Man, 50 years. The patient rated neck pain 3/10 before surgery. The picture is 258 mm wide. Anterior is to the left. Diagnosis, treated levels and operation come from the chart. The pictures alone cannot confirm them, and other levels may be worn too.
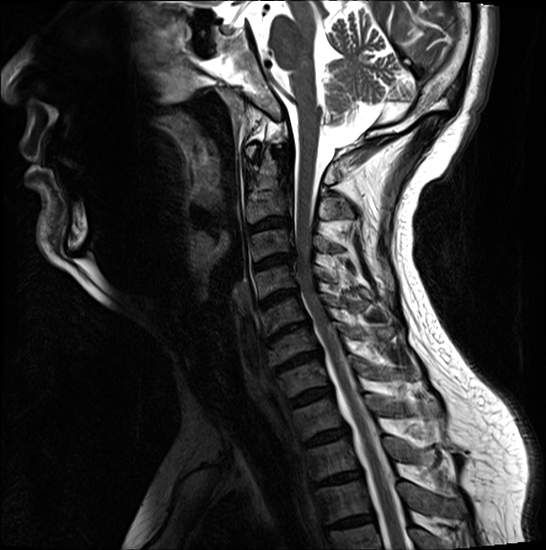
{"study": "sagittal T2 MRI", "clinical_diagnosis": "cervical spondylosis", "levels": ["C4-5", "C5-6", "C6-7"], "operation": "hybrid anterior surgery combining discectomy and corpectomy with fusion"}